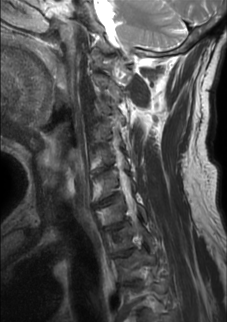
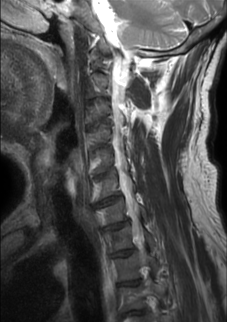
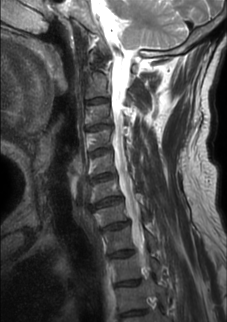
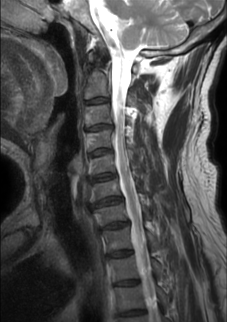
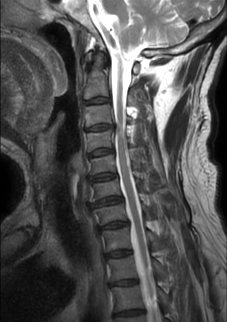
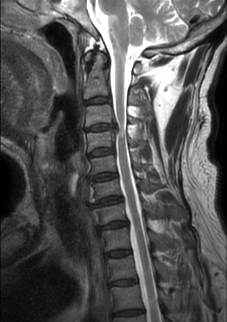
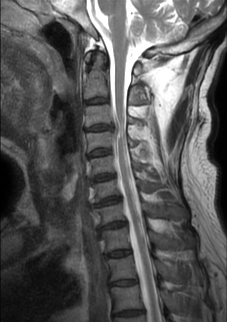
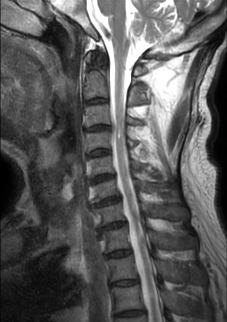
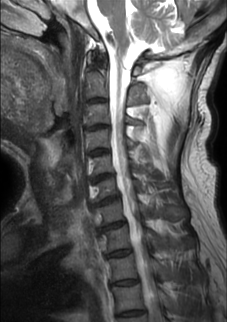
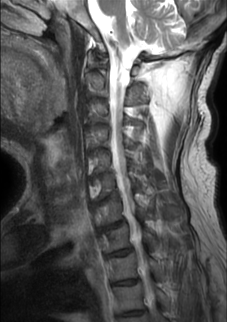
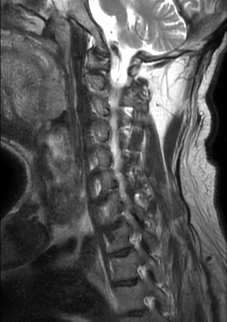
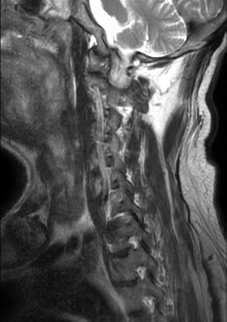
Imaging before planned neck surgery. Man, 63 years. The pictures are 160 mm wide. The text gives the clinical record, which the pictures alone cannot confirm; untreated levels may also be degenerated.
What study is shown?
This is a sagittal T2 MRI of the neck.
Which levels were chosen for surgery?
C3-4.
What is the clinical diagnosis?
Symptomatic cervical spondylosis.
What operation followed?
Surgery was anterior cervical discectomy and fusion at C3-4.